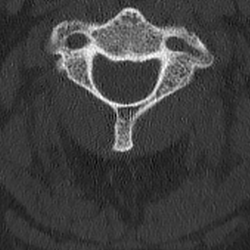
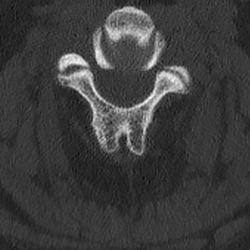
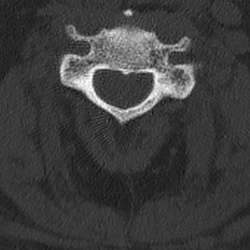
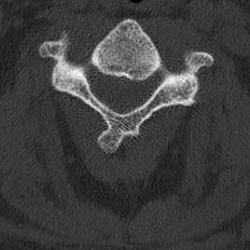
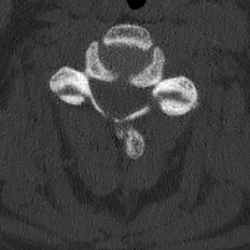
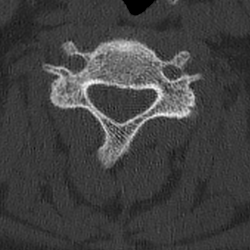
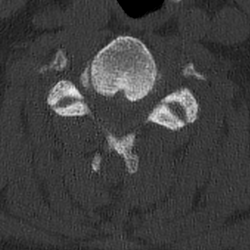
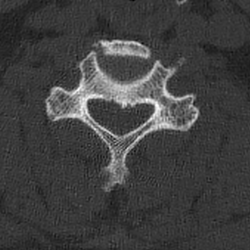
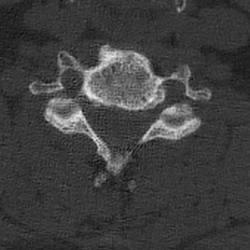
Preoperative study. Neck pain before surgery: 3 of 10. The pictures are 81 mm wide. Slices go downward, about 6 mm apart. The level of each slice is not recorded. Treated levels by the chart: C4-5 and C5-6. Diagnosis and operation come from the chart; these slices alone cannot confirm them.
Axial CT of the cervical spine. The clinical diagnosis was cervical spondylosis.